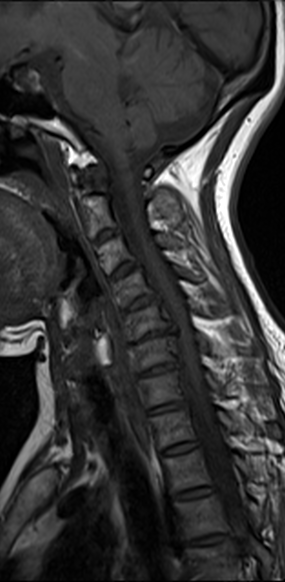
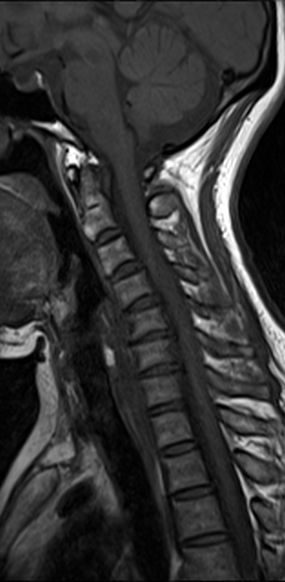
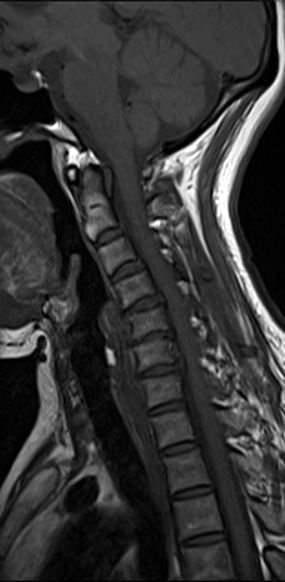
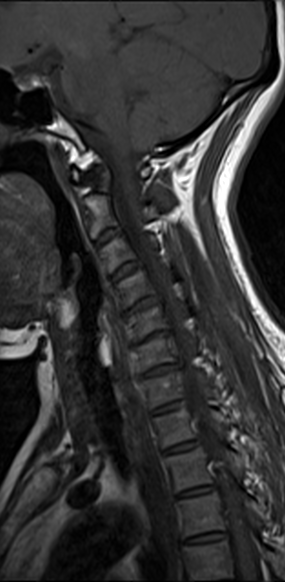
Images 1 to 4: sagittal T1 MRI.
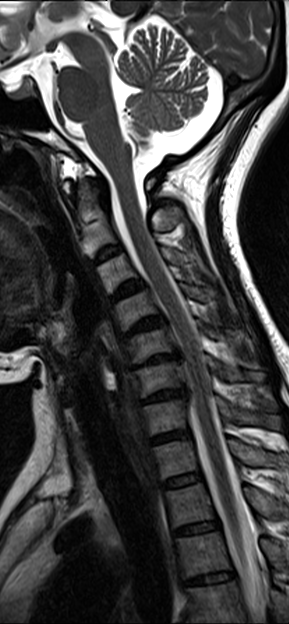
Image 5: sagittal T2 MRI.
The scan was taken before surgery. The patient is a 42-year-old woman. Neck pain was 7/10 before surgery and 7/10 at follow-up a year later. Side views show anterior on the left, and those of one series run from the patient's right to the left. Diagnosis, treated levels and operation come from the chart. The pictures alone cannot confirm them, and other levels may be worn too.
- The patient has symptomatic cervical spondylosis.
- Surgery treated C5-6.
- Surgery was anterior cervical discectomy and fusion (ACDF) at C5-6.